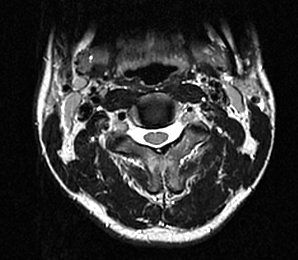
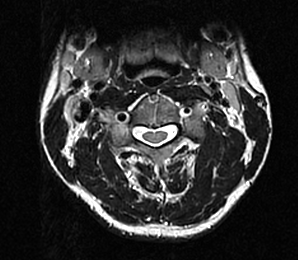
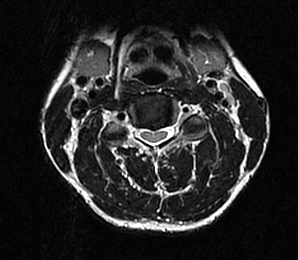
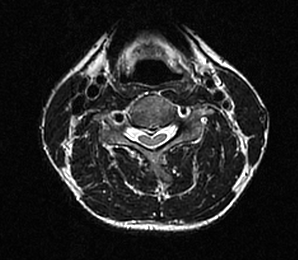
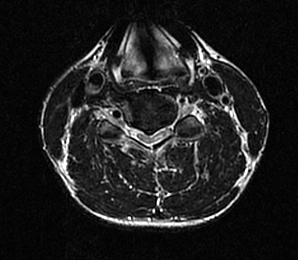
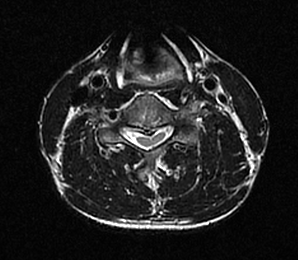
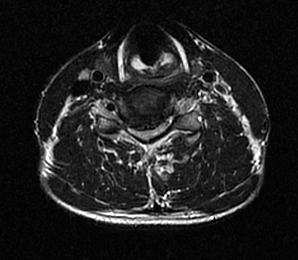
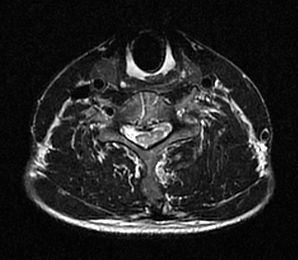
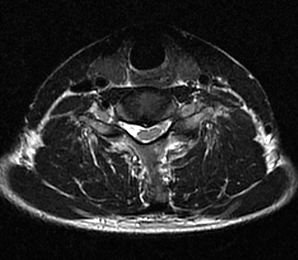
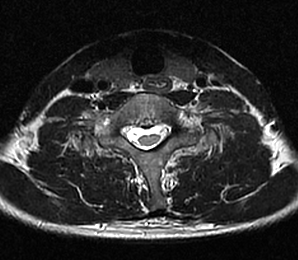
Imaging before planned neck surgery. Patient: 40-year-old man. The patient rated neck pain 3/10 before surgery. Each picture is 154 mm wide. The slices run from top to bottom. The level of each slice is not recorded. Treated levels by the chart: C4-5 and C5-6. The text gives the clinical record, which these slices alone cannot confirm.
- Transverse T2 MRI of the cervical spine.
- The clinical diagnosis was cervical spondylosis with both myelopathy and radiculopathy.
- The patient went on to anterior cervical corpectomy and fusion.